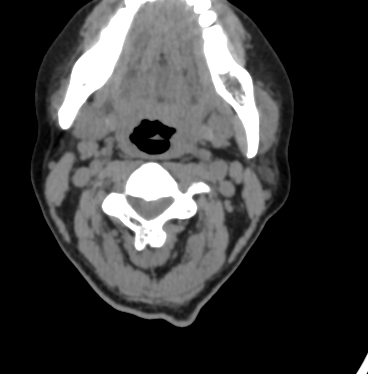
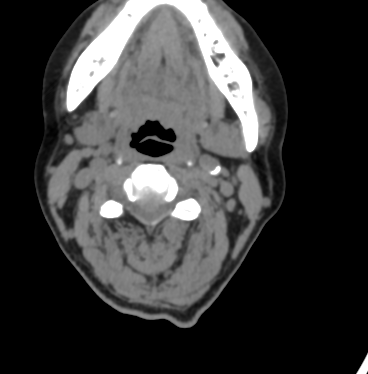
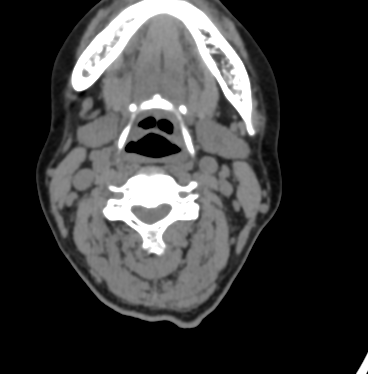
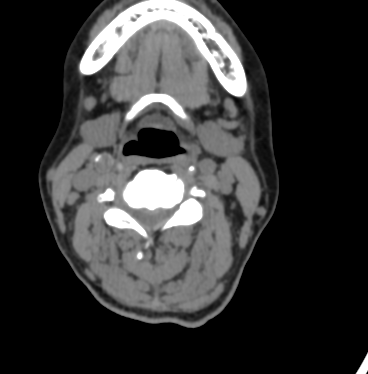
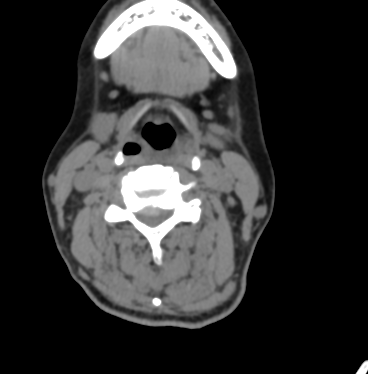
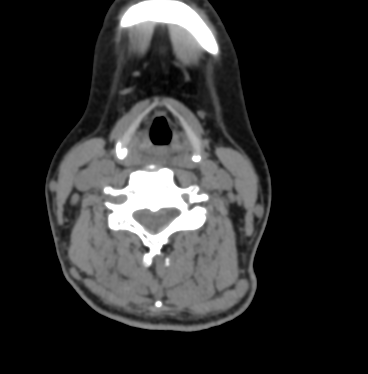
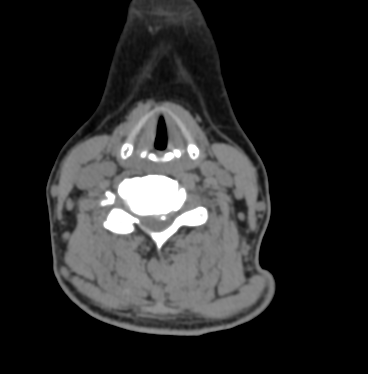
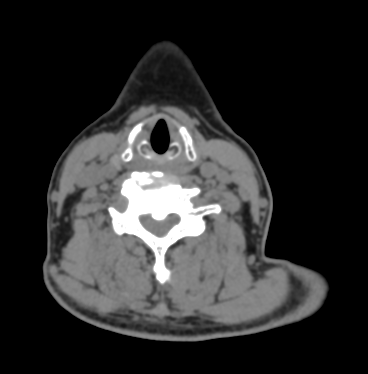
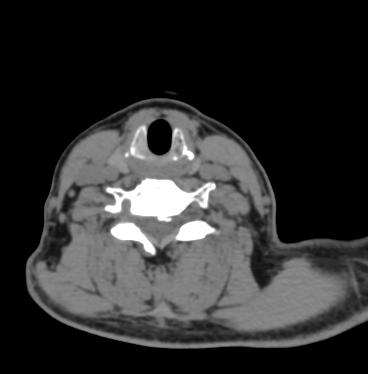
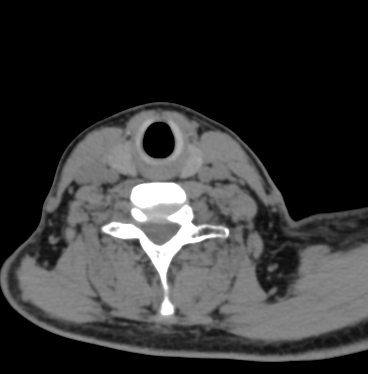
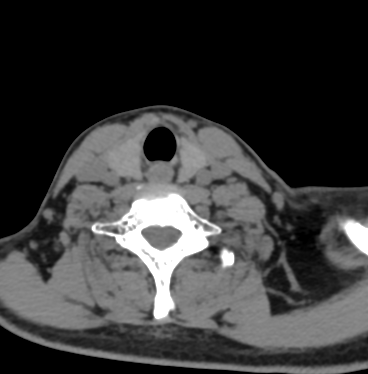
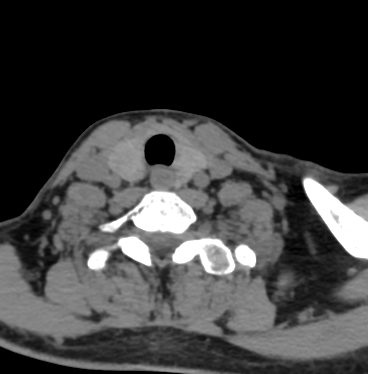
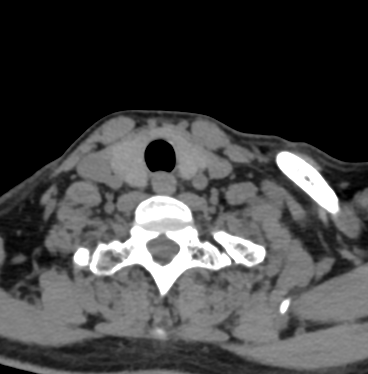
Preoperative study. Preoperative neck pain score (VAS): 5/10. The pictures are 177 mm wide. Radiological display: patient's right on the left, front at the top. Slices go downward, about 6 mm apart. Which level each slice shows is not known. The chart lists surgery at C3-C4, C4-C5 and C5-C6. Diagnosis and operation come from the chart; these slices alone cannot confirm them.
Study: This is an axial CT in a soft-tissue window of the neck.
The clinical diagnosis was symptomatic cervical spondylosis. Treatment: ACDF.